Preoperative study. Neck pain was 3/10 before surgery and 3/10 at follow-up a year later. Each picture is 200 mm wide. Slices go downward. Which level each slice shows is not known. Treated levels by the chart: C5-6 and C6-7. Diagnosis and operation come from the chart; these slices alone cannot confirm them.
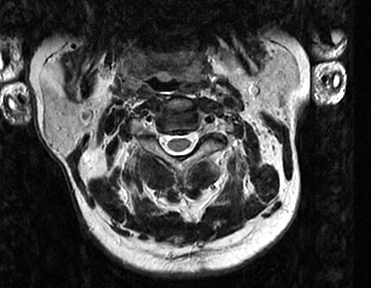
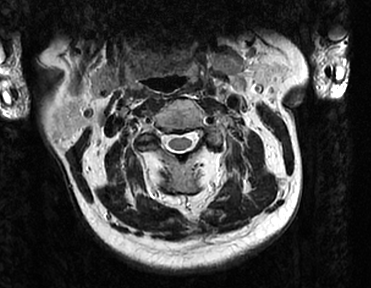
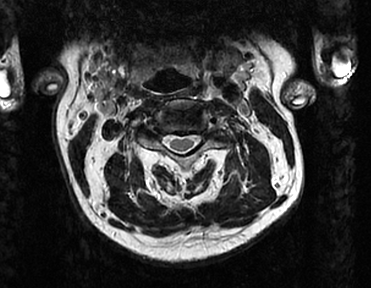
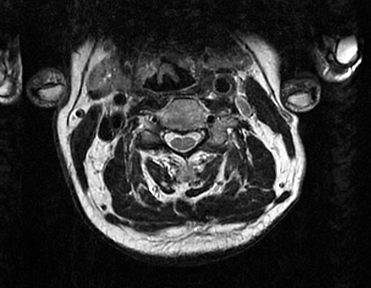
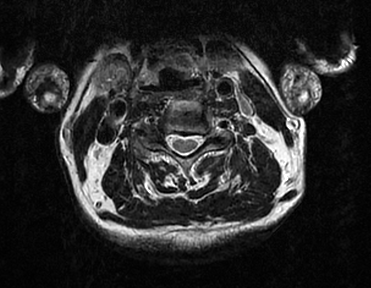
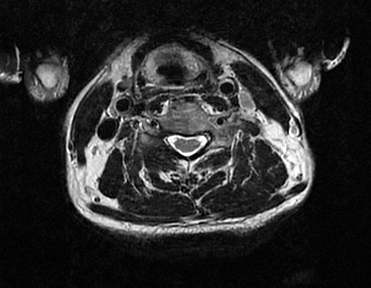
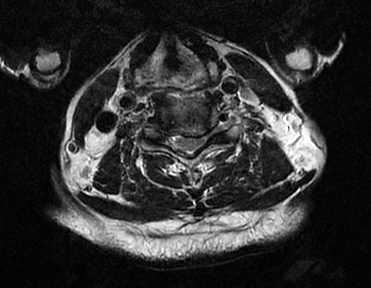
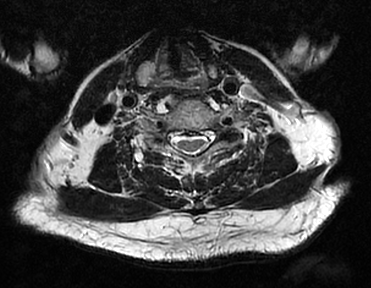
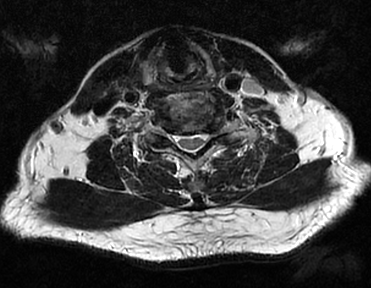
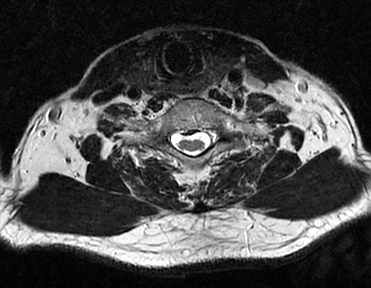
Axial T2-weighted MRI of the cervical spine. Clinical diagnosis: cervical spondylosis. Surgery was anterior cervical discectomy and fusion (ACDF).